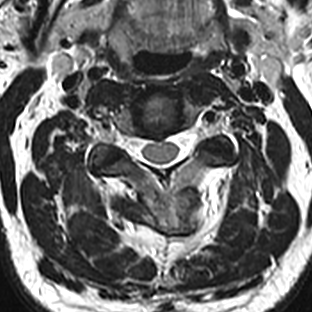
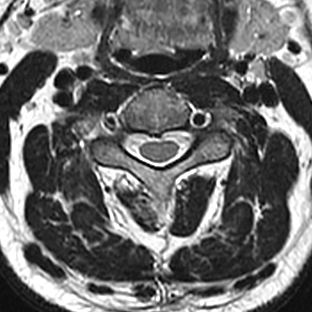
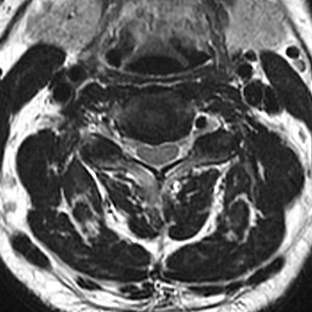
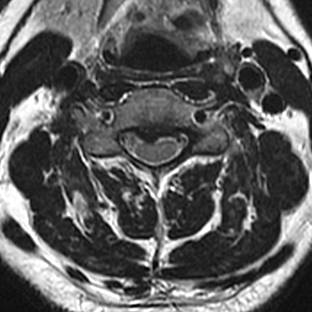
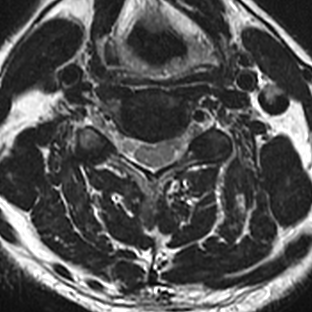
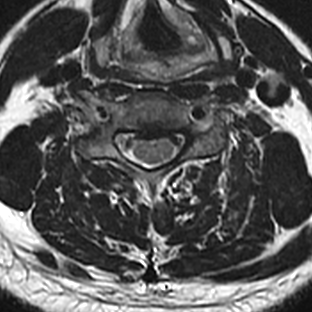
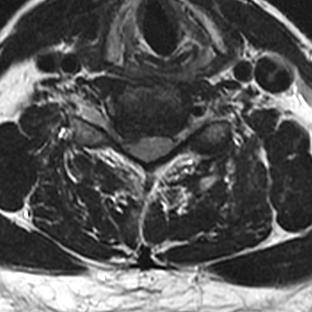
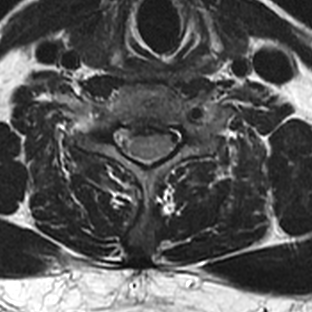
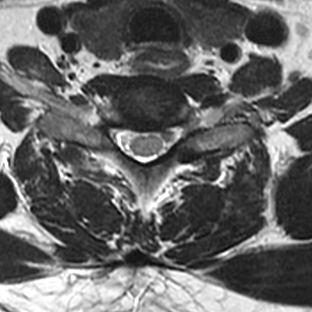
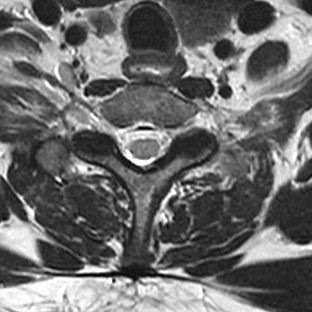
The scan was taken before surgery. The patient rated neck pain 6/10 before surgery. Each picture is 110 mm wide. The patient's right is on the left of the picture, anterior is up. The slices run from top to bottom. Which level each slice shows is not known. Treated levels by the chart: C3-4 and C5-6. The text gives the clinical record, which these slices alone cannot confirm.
Axial T2-weighted MRI of the cervical spine. Diagnosis: spondylosis of the cervical spine.